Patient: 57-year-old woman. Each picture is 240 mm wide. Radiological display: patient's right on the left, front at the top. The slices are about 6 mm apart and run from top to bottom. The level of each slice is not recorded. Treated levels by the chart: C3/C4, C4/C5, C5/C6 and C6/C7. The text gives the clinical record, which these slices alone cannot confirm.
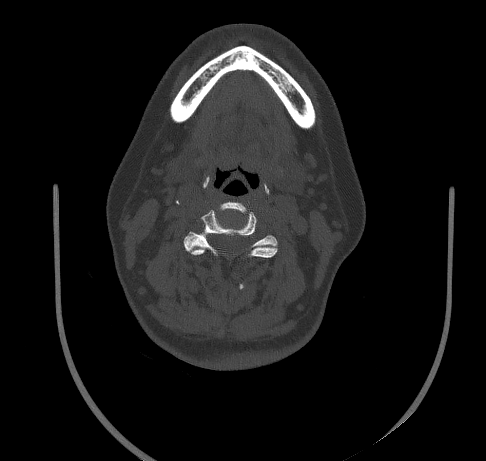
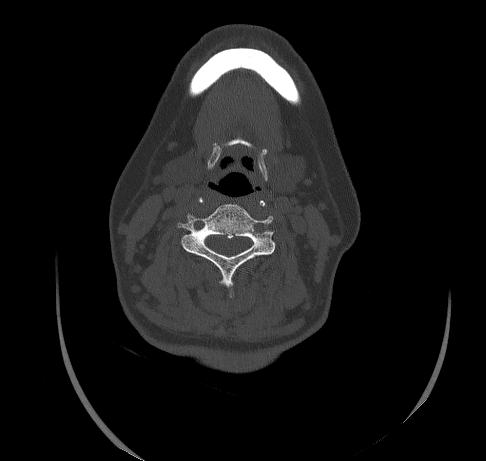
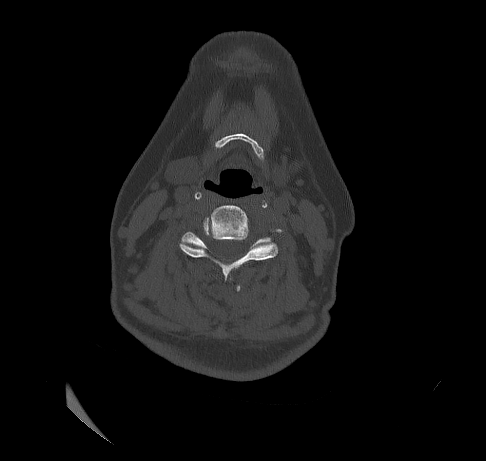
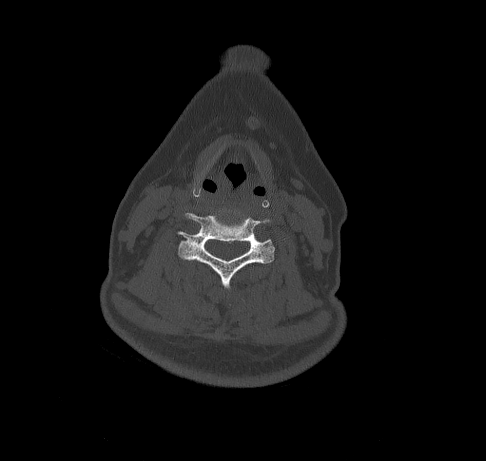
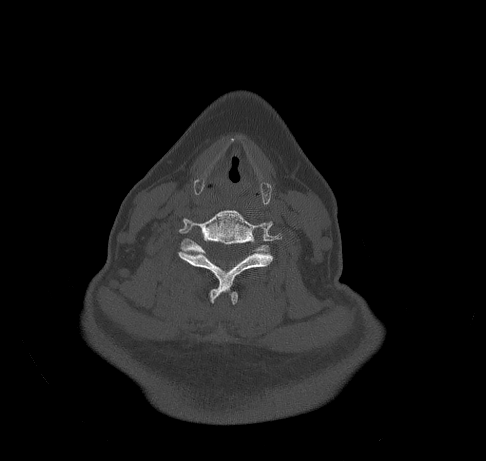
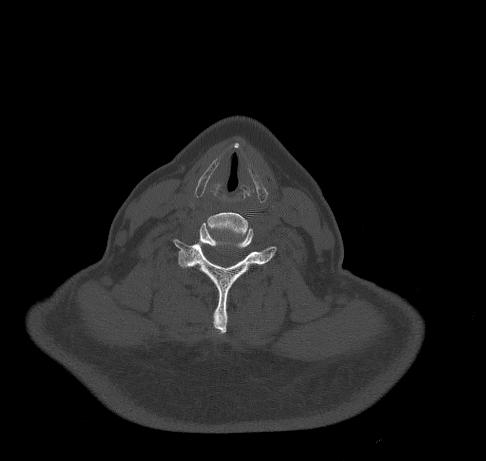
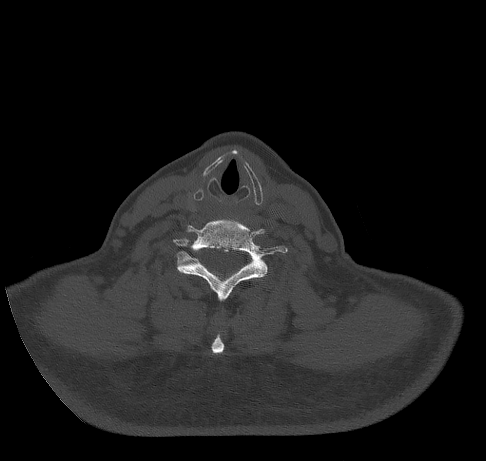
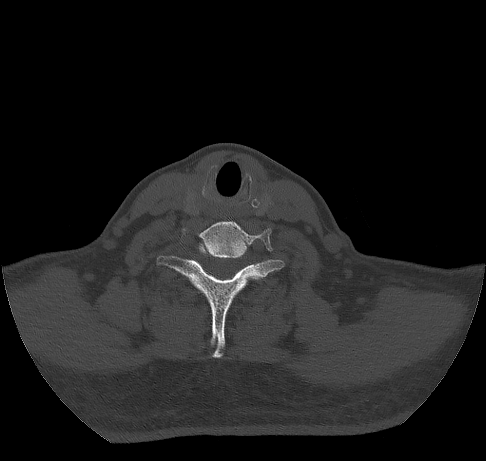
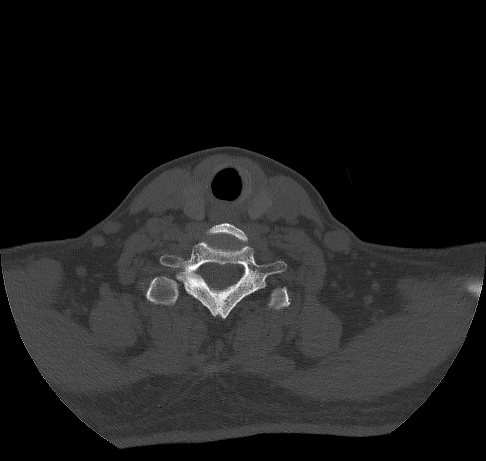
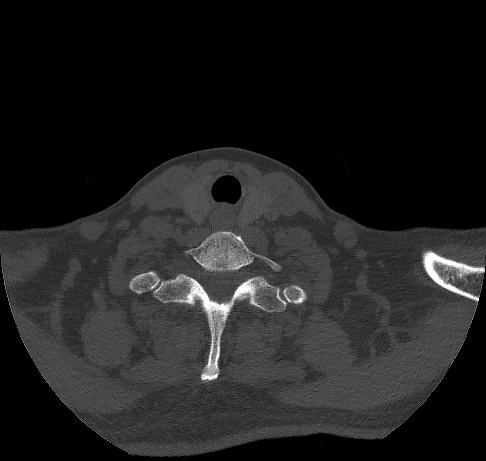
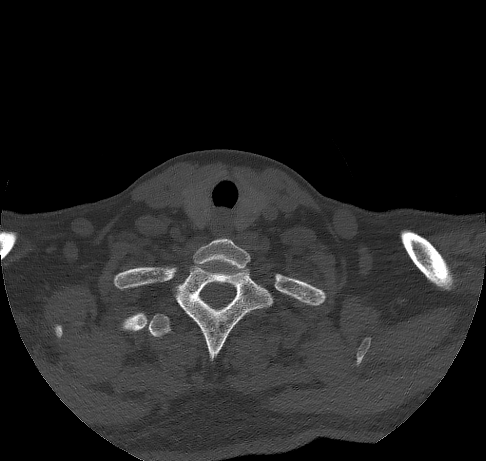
Axial CT in a bone window of the cervical spine. Diagnosis: cervical spondylosis. Surgery was ACDF.